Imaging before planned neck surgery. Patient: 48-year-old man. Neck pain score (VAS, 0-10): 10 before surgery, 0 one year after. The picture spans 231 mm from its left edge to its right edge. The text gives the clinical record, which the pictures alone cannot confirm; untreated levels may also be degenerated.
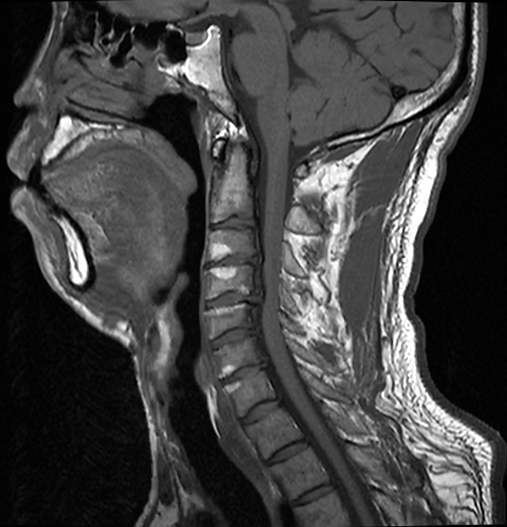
Study: Sagittal T1-weighted MRI of the cervical spine.
The clinical diagnosis was spondylosis of the cervical spine. Three disc levels were treated: C4/C5, C5/C6 and C6/C7. Surgery was anterior cervical corpectomy and fusion at C4/C5, C5/C6 and C6/C7.